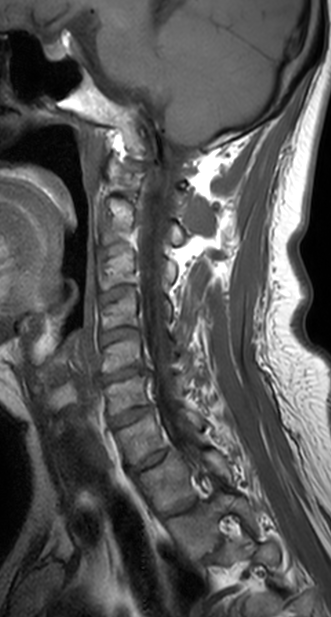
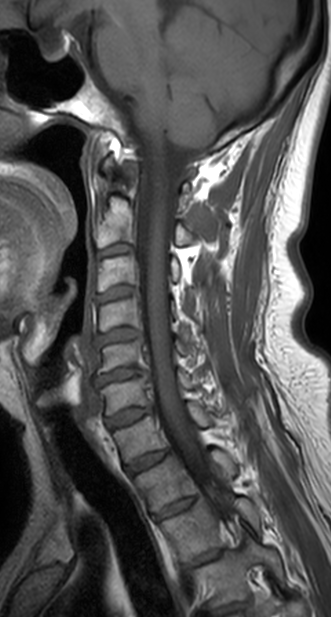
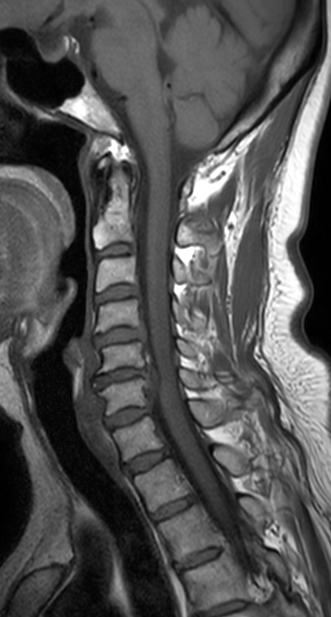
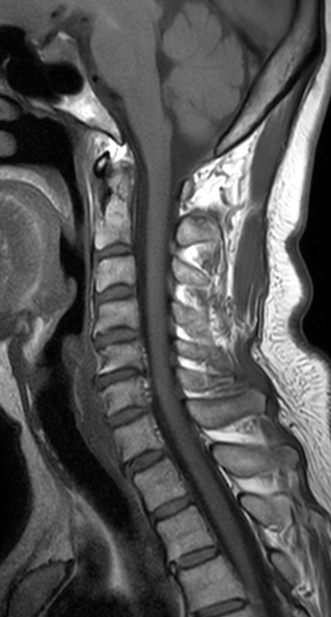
Images 1 to 4: T1-weighted MRI in the sagittal plane.
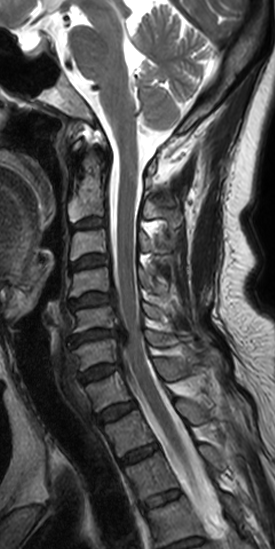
Image 5: T2-weighted MRI in the sagittal plane.
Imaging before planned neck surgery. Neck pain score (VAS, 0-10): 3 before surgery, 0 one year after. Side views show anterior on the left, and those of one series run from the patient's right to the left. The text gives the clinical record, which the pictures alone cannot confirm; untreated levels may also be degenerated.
Clinical diagnosis: symptomatic cervical spondylosis. Surgery treated C5-6. Surgery was anterior cervical discectomy and fusion (ACDF) at C5-6.